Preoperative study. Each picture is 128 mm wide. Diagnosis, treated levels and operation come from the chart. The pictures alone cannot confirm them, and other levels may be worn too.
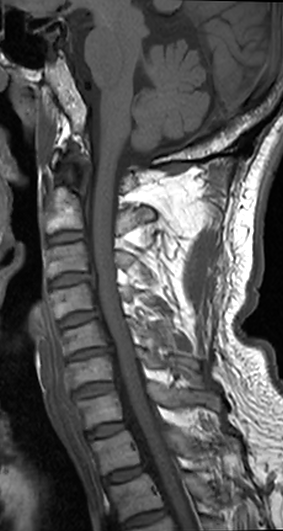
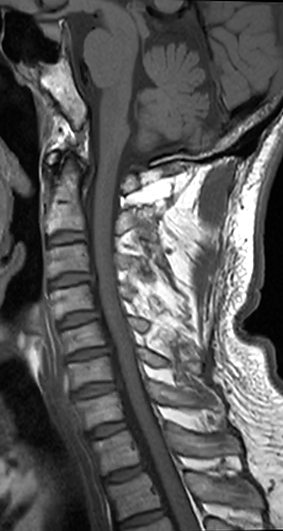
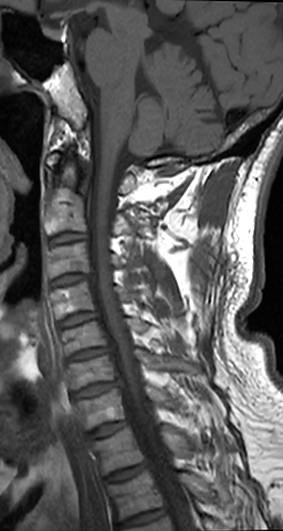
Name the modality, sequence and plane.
This is a sagittal T1 MRI of the neck.
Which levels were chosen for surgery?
C5-6.
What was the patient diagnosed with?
Symptomatic cervical spondylosis.
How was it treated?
Surgery was anterior cervical discectomy and fusion (ACDF) at C5-6.